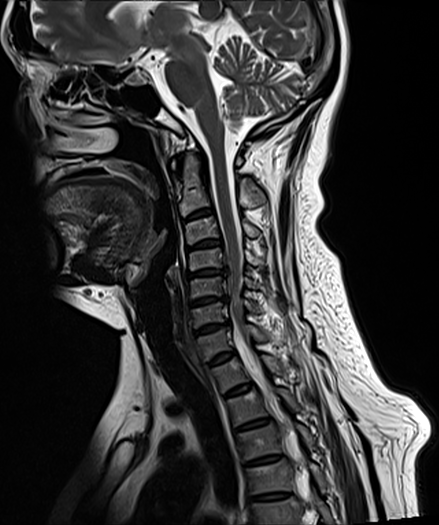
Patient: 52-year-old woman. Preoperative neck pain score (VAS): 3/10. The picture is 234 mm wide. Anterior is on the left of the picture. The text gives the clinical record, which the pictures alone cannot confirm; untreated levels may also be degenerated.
T2-weighted MRI in the sagittal plane of the cervical spine. Clinical diagnosis: spondylosis of the cervical spine. Surgery treated C4/C5 and C5/C6. The patient went on to ACDF at C4/C5 and C5/C6.